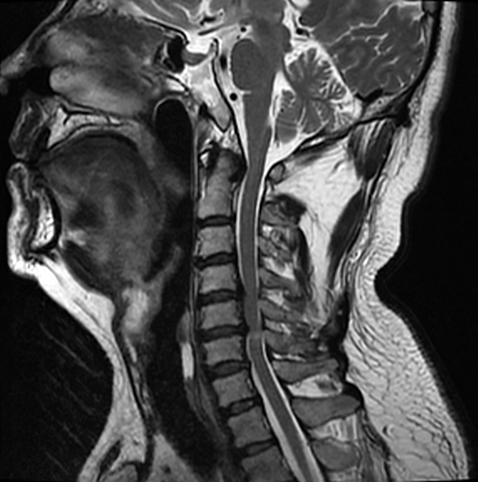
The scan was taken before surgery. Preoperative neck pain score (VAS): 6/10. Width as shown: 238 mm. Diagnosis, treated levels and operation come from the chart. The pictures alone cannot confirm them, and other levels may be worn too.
Study: This is a sagittal T2-weighted MRI of the neck.
Diagnosis: spondylosis of the cervical spine. Surgery treated C4-5 and C5-6. Surgery was anterior cervical discectomy and fusion at C4-5 and C5-6.